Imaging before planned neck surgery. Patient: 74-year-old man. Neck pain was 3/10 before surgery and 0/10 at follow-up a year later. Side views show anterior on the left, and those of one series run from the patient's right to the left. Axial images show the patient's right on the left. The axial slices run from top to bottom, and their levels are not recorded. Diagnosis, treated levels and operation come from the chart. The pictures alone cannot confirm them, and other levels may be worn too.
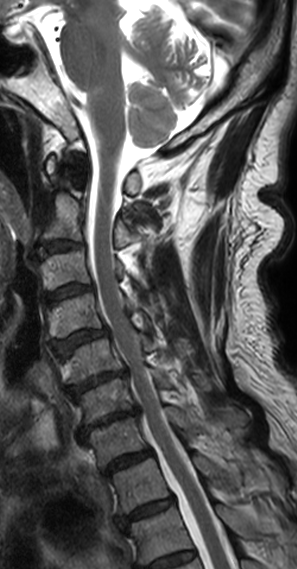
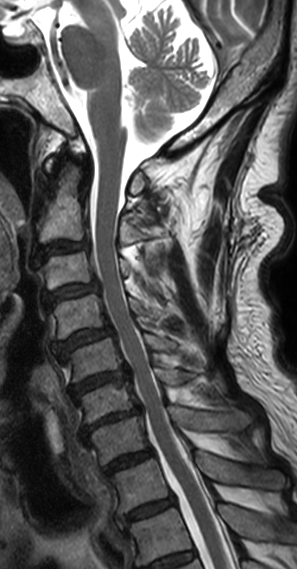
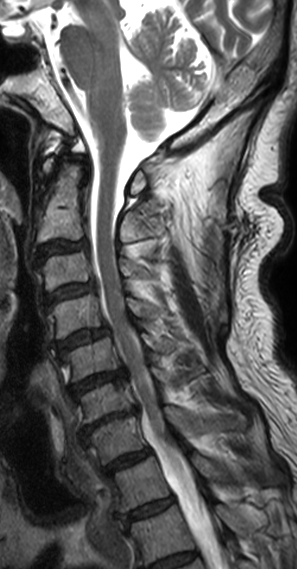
Images 1 to 3: sagittal T2-weighted MRI.
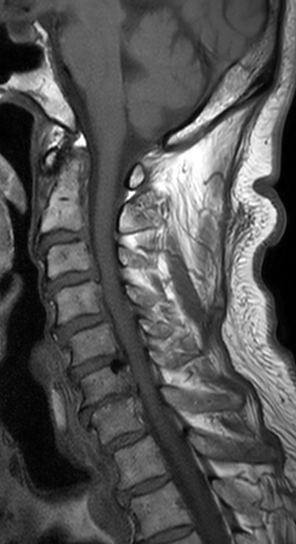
Image 4: sagittal T1 MRI.
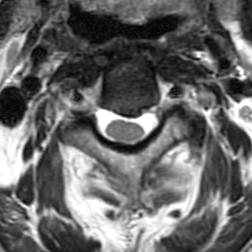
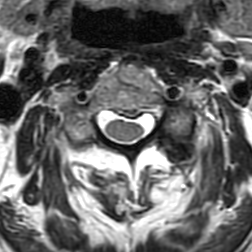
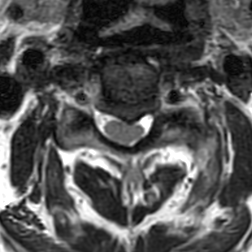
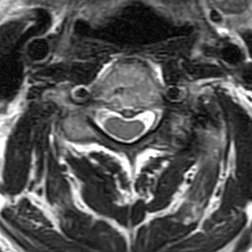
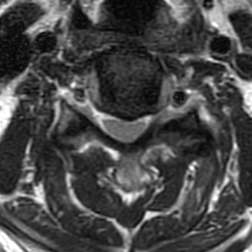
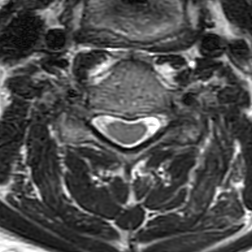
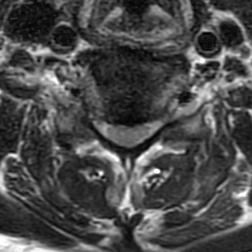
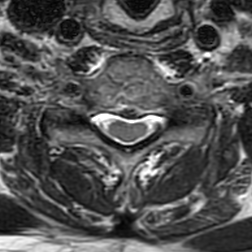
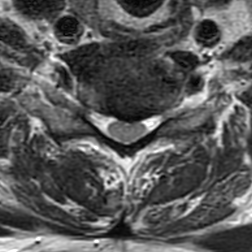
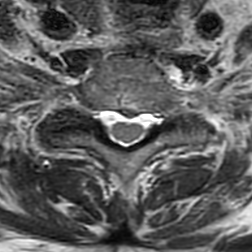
Images 5 to 14: axial T2-weighted MRI.
The clinical diagnosis was spondylosis of the cervical spine. Surgery treated C4-5, C5-6 and C6-7. Surgery was ACDF at C4-5, C5-6 and C6-7.